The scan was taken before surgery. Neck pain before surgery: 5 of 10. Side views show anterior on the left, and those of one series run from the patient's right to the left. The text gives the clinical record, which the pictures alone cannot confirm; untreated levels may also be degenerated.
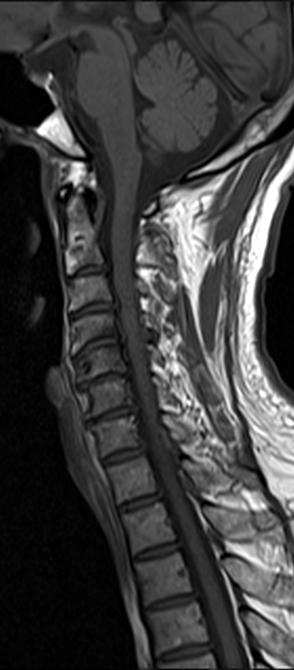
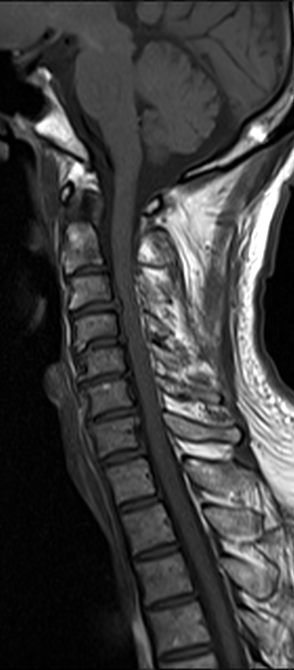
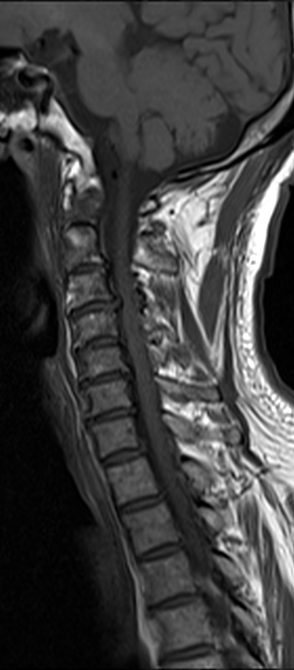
Images 1 to 3: sagittal T1-weighted MRI.
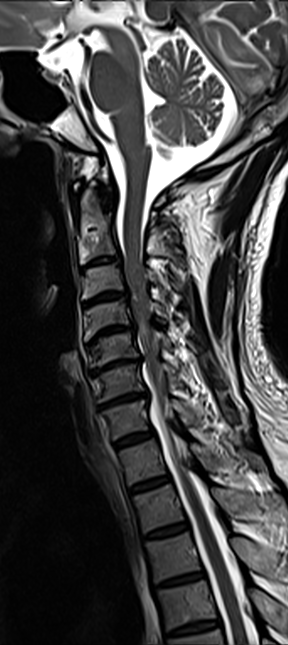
Image 4: sagittal T2-weighted MRI.
The patient has cervical spondylosis. Surgery treated C4-5 and C5-6. Treatment: combined ACDF and ACCF, C4-5 and C5-6.